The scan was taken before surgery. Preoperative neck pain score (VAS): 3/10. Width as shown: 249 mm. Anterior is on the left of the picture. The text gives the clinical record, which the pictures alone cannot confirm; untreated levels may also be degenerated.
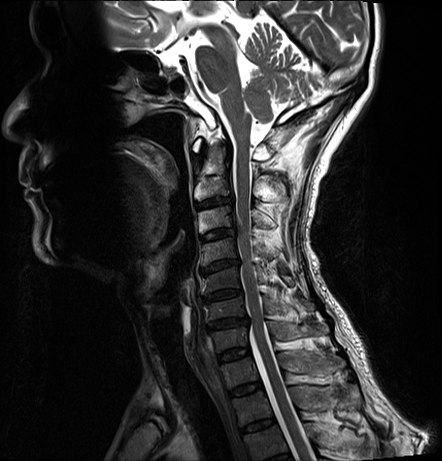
{"study": "T2-weighted MRI in the sagittal plane", "clinical_diagnosis": "symptomatic cervical spondylosis", "levels": ["C3-4", "C4-5"], "operation": "anterior cervical discectomy and fusion"}